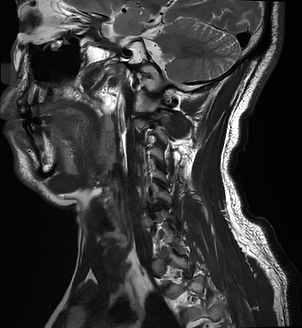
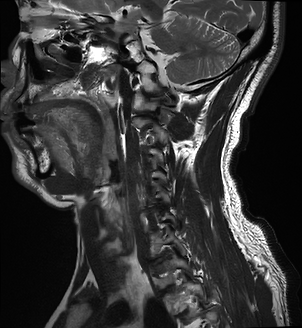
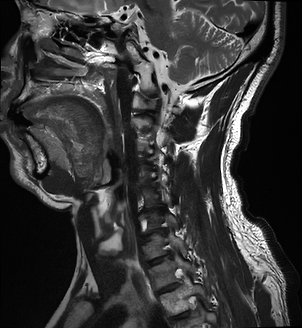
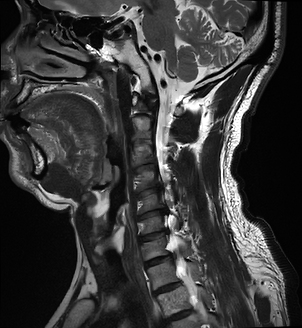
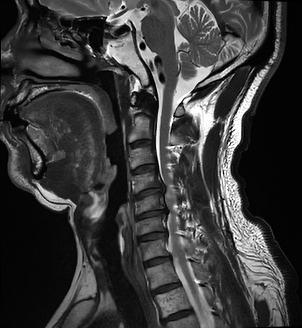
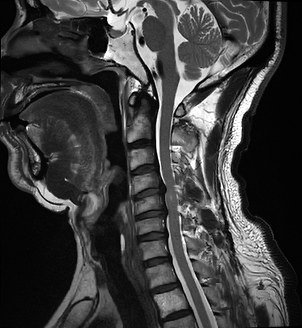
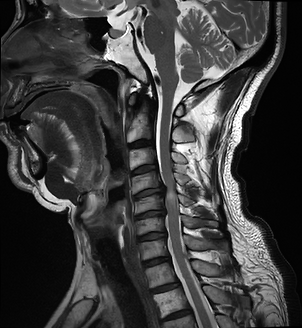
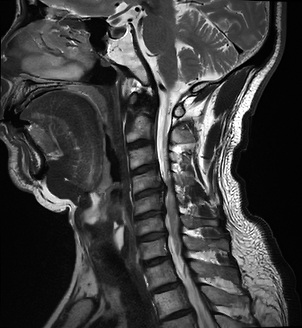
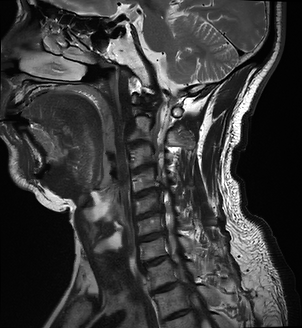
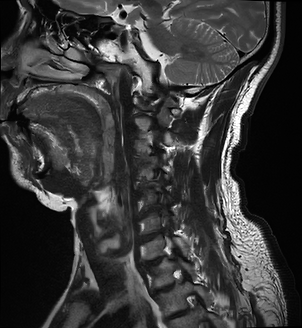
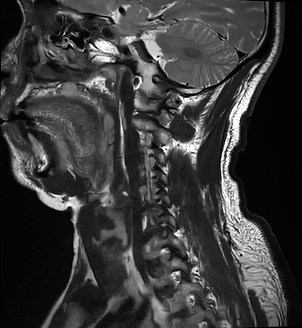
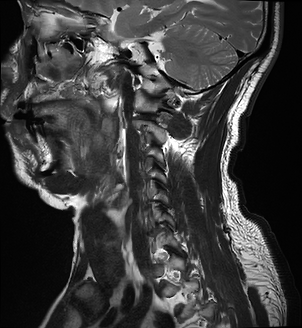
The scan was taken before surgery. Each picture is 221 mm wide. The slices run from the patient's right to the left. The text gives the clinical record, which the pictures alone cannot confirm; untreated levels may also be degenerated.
Cervical spine, T2-weighted MRI in the sagittal plane. Clinical diagnosis: cervical spondylotic myeloradiculopathy. Two disc levels were treated: C4-5 and C5-6. Treatment: anterior cervical corpectomy and fusion (ACCF) of C5 (C4-5 and C5-6).